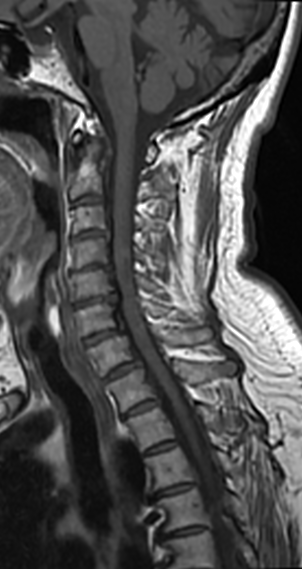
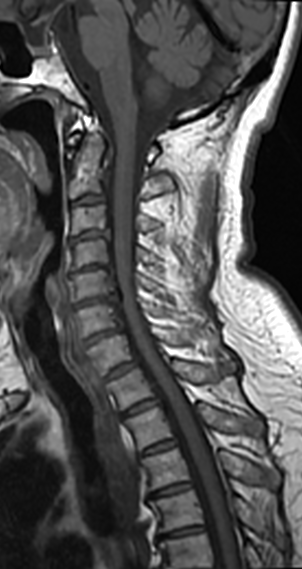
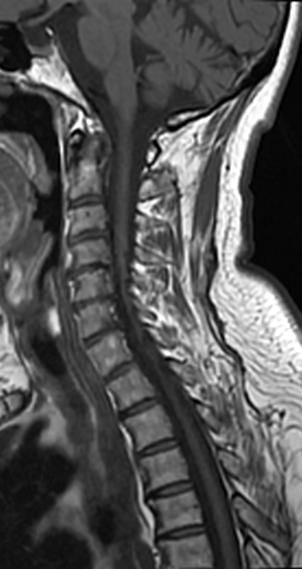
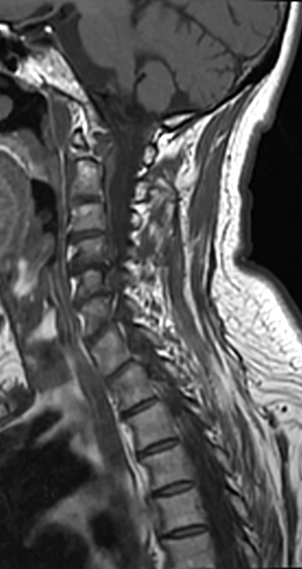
Images 1 to 4: sagittal T1-weighted MRI.
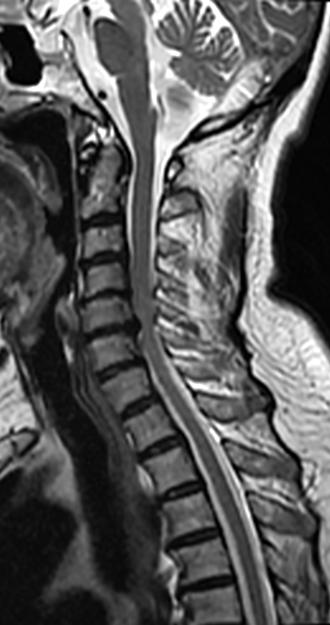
Image 5: sagittal T2-weighted MRI.
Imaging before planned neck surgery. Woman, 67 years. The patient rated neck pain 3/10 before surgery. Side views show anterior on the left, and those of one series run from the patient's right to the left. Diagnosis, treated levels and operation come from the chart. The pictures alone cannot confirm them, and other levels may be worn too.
The patient has cervical spondylosis with both myelopathy and radiculopathy. The levels chosen for surgery are C4-5 and C5-6.